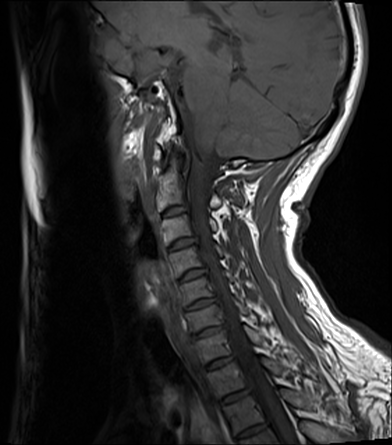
Image 1: sagittal T1-weighted MRI.
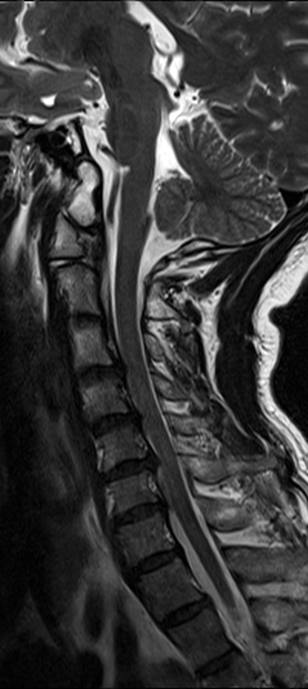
Image 2: T2-weighted MRI in the sagittal plane.
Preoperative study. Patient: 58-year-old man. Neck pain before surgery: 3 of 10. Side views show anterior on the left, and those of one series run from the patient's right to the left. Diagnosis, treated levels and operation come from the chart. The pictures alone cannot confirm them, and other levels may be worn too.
{"study": "cervical spine", "clinical_diagnosis": "cervical spondylosis", "levels": ["C5-6", "C6-7"], "operation": "anterior discectomy and fusion"}